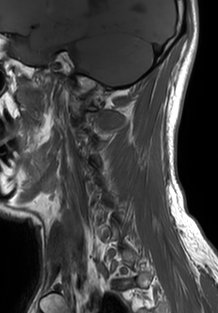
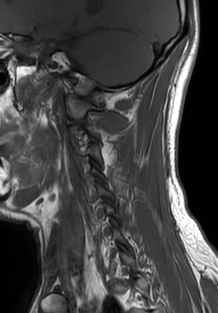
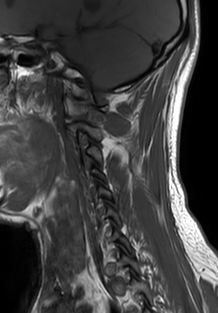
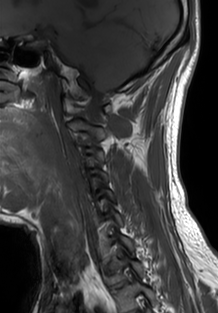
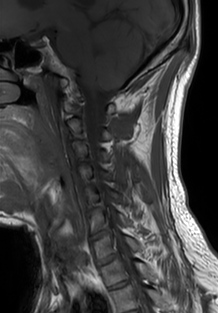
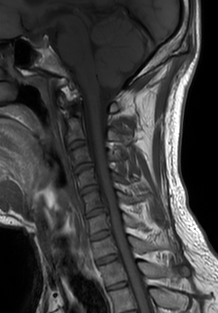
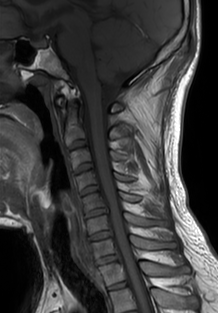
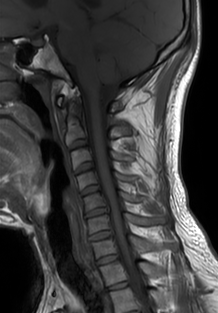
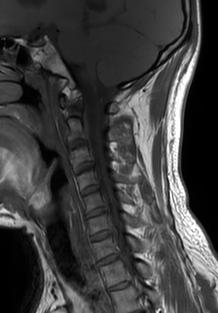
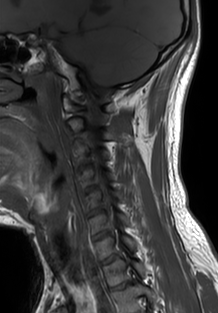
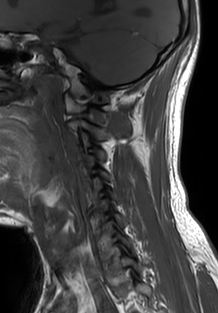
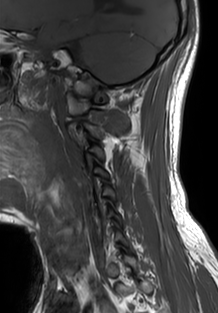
Images 1 to 12: sagittal T1-weighted MRI.
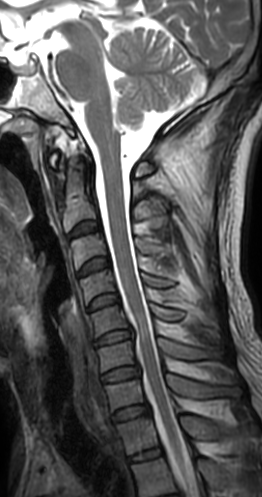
Image 13: sagittal T2-weighted MRI.
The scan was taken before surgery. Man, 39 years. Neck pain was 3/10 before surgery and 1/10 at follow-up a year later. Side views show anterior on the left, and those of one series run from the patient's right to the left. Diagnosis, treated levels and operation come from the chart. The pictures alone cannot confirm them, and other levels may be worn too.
The patient has cervical spondylosis. One disc level was treated: C5-6.